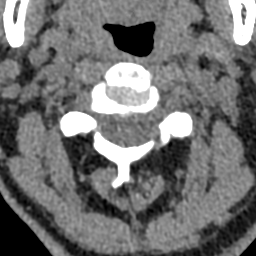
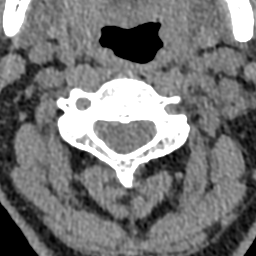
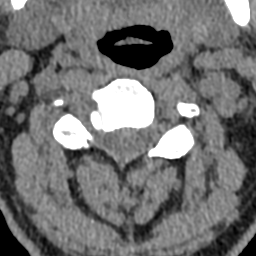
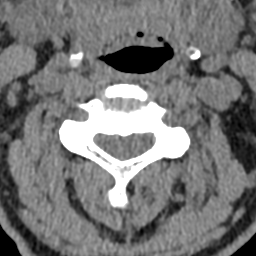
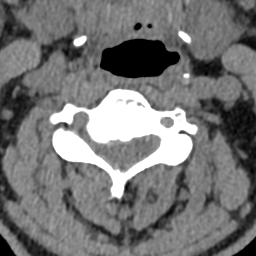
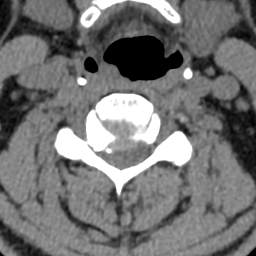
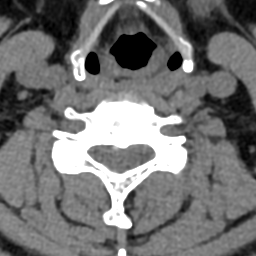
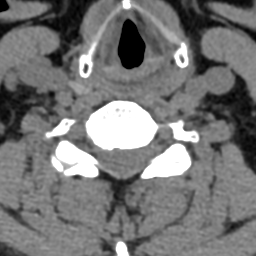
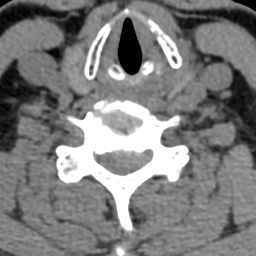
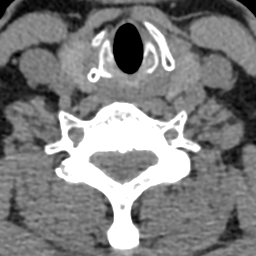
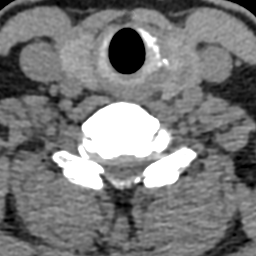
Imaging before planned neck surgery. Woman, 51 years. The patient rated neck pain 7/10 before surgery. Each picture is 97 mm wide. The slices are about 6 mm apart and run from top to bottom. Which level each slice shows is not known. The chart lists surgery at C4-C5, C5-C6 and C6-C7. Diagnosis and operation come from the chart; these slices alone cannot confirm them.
This is an axial CT in a soft-tissue window of the neck. The patient has spondylosis of the cervical spine. Treatment: ACDF.